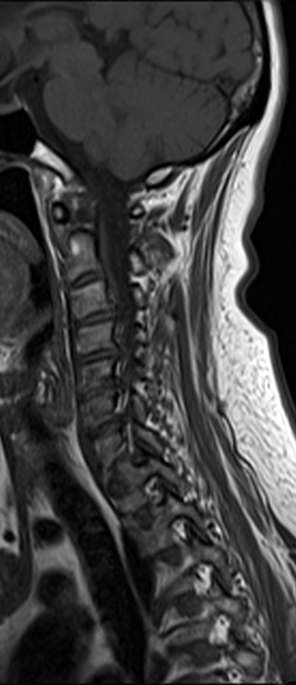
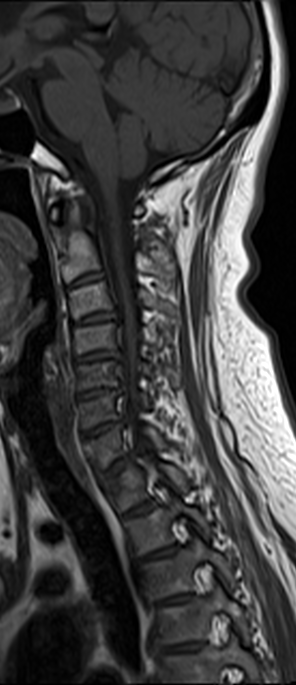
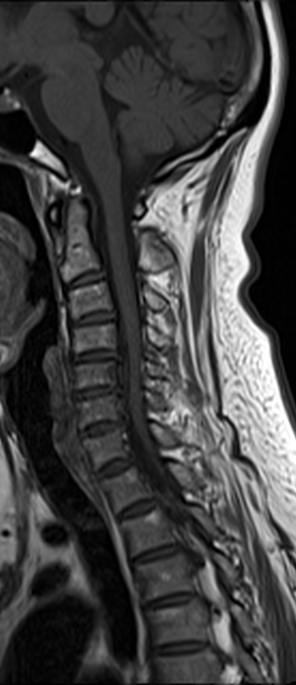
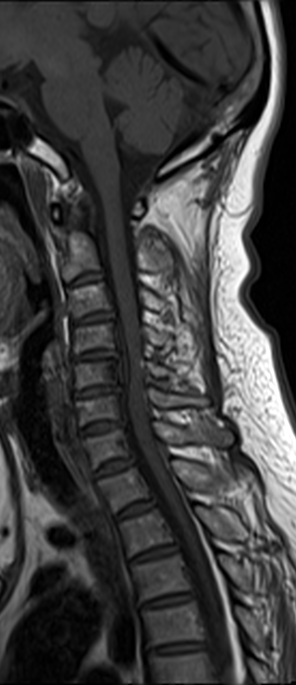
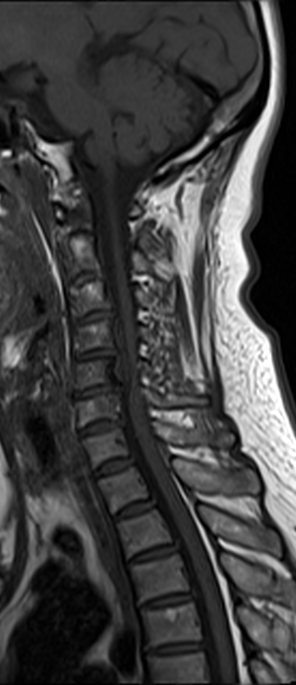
Images 1 to 5: sagittal T1 MRI.
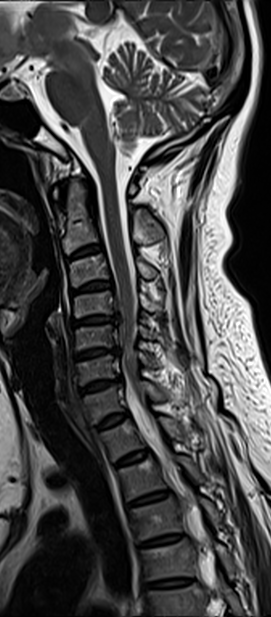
Image 6: T2-weighted MRI in the sagittal plane.
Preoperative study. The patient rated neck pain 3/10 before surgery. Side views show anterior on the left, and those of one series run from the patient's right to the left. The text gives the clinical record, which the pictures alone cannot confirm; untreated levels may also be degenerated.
- Clinical diagnosis: cervical spondylosis.
- The levels chosen for surgery are C4/C5 and C5/C6.